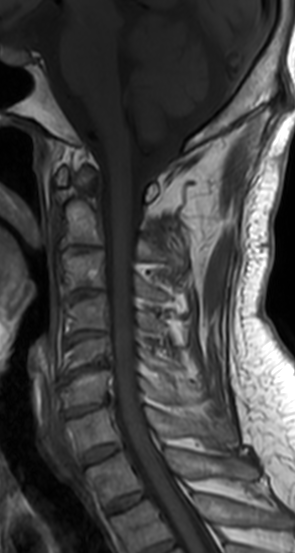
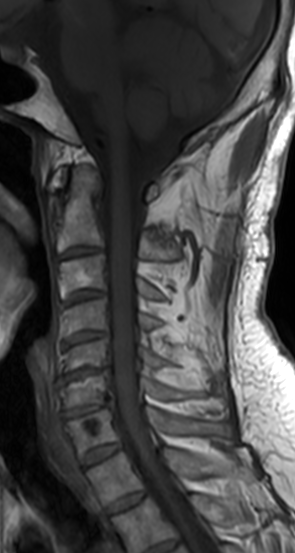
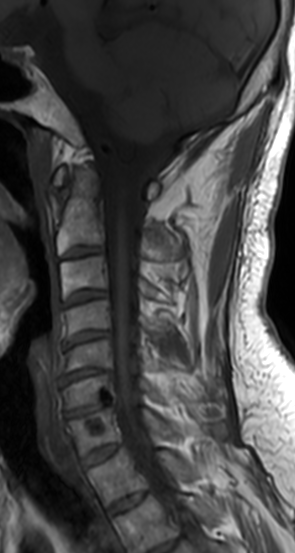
Images 1 to 3: T1-weighted MRI in the sagittal plane.
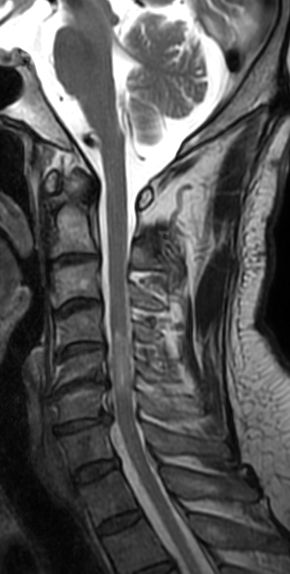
Image 4: sagittal T2 MRI.
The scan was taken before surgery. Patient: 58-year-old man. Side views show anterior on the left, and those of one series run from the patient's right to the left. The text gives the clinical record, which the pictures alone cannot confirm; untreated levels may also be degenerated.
The patient has cervical spondylosis. Surgery treated C4/C5, C5/C6 and C6/C7. Surgery was anterior cervical discectomy and fusion (ACDF) at C4/C5, C5/C6 and C6/C7.